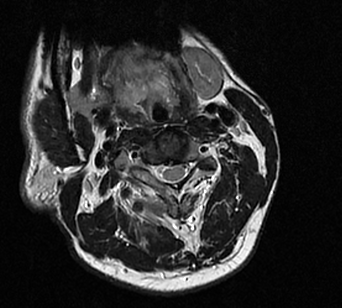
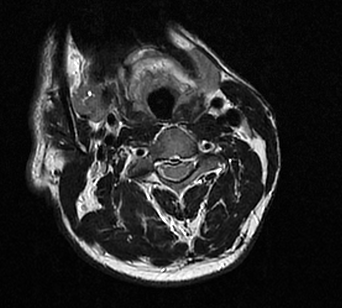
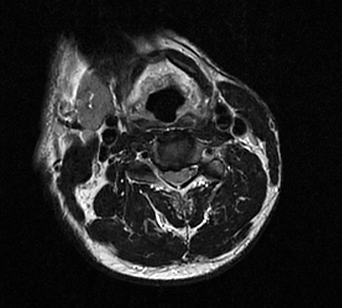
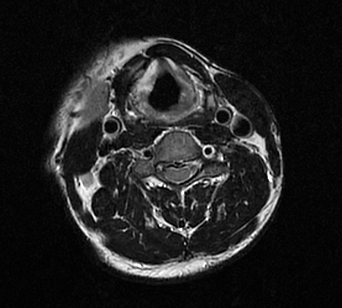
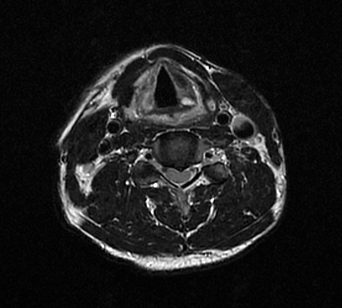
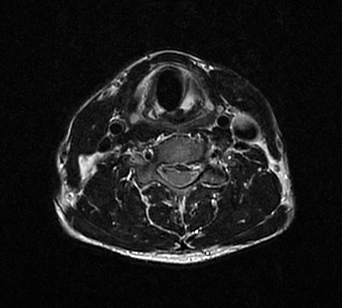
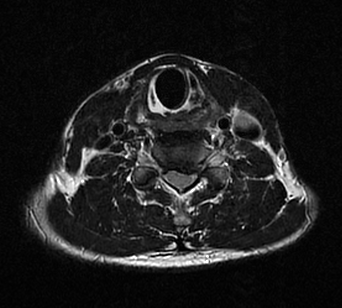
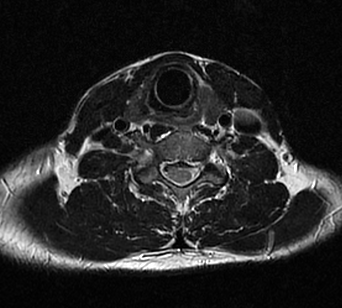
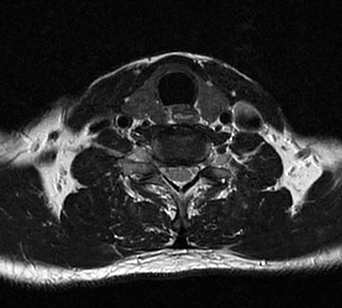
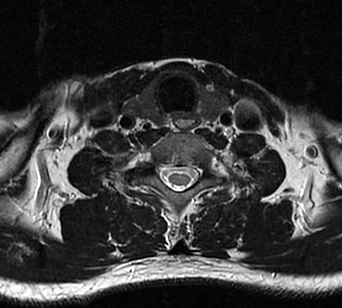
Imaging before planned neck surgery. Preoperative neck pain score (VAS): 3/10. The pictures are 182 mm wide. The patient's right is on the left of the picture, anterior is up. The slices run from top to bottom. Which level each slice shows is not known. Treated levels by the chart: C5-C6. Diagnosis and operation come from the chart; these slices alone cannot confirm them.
- Axial T2-weighted MRI of the cervical spine.
- Diagnosis: spondylosis of the cervical spine.
- The patient went on to anterior discectomy and fusion.